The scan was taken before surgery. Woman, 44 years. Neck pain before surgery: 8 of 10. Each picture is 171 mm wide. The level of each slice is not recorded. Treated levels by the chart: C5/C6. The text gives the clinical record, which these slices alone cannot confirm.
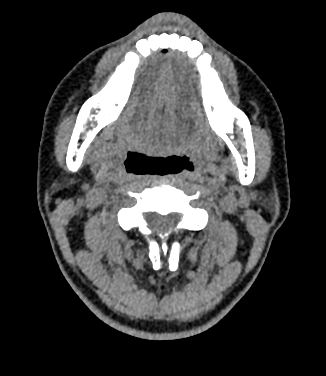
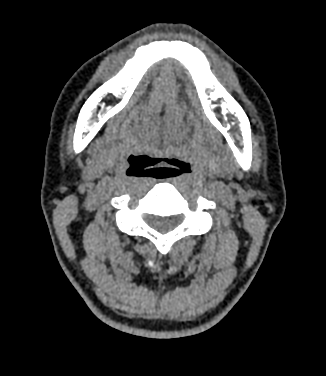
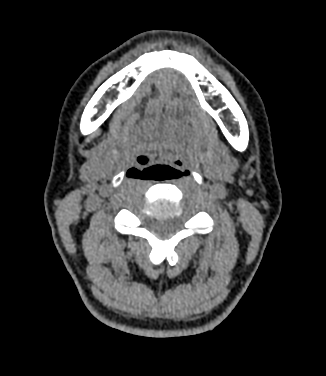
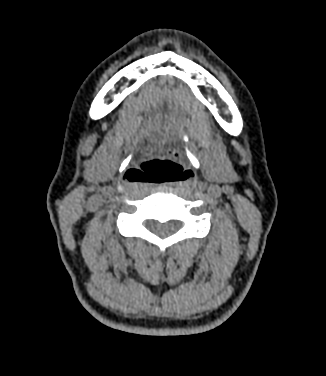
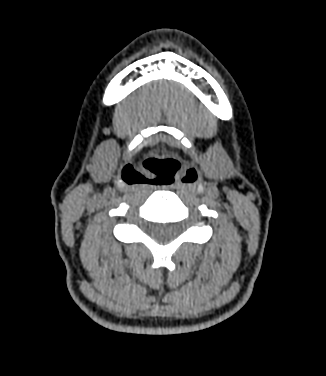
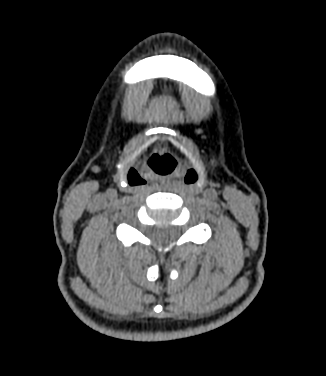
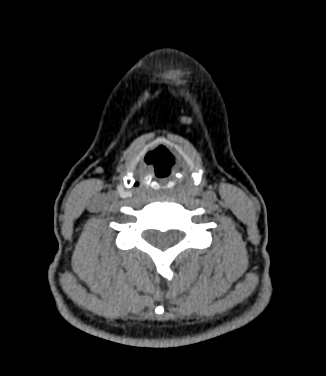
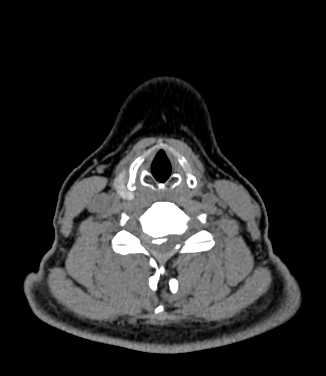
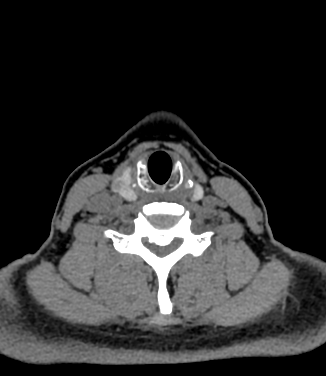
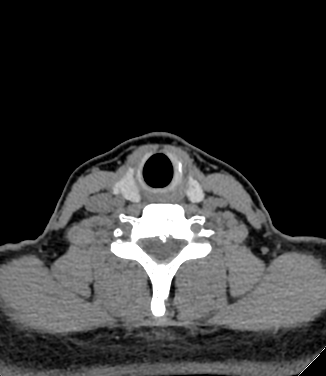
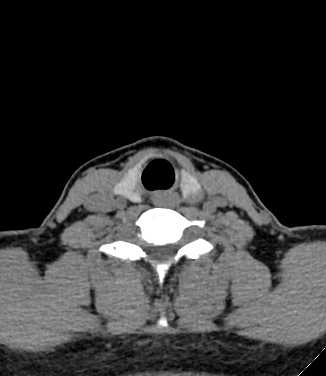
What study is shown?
Cervical spine, axial CT in a soft-tissue window.
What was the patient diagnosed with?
Spondylosis of the cervical spine.
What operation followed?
The patient went on to ACDF.